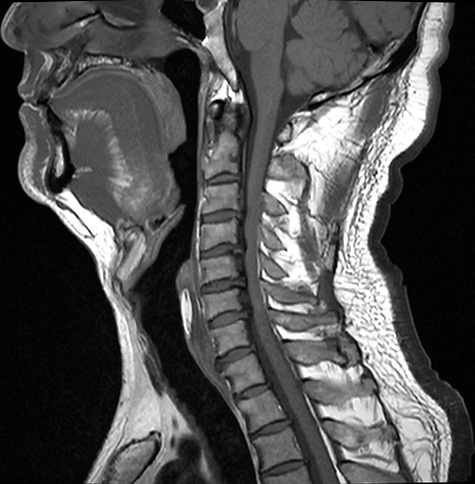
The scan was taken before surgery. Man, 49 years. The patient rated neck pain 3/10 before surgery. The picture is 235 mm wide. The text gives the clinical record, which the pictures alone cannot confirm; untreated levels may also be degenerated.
- Cervical spine, T1-weighted MRI in the sagittal plane.
- Clinical diagnosis: cervical spondylosis with both myelopathy and radiculopathy.
- The treated levels are C4/C5, C5/C6 and C6/C7.